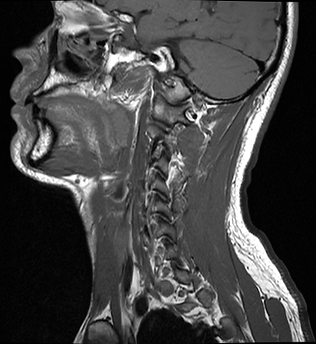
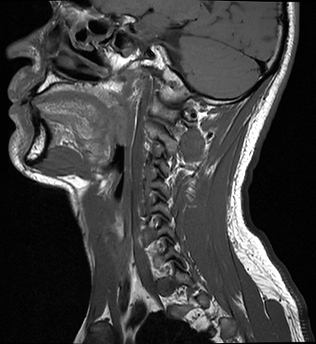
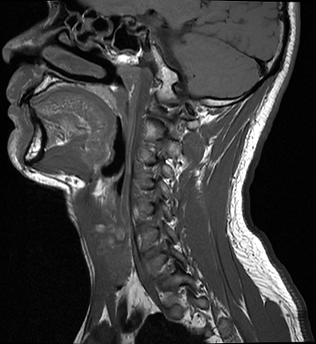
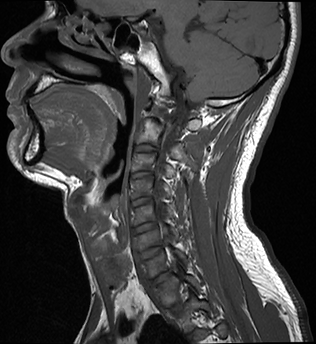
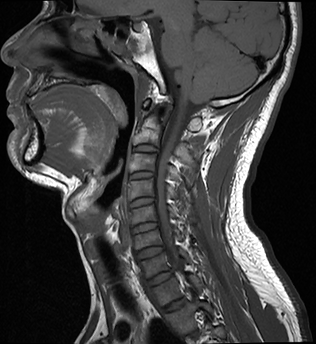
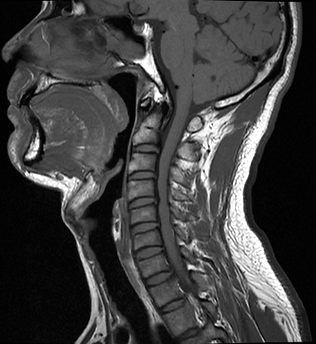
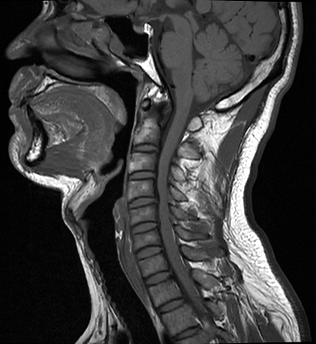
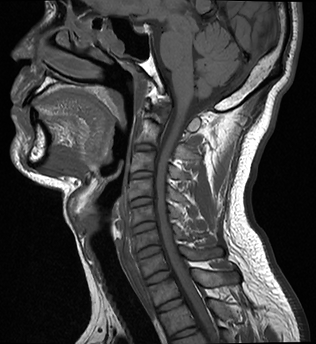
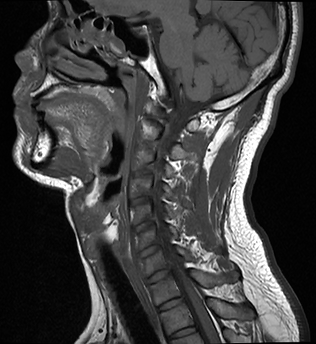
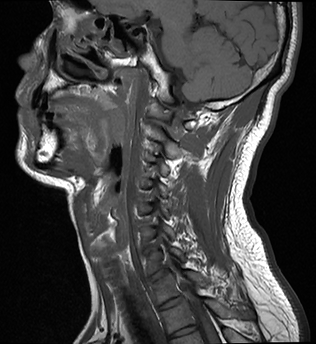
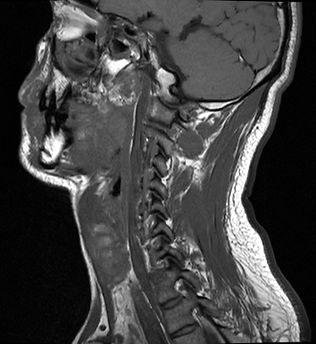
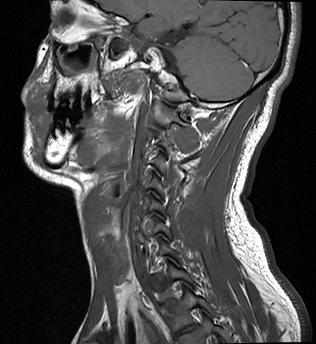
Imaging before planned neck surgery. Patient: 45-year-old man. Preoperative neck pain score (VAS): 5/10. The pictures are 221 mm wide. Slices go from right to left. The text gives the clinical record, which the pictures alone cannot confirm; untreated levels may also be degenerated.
- Cervical spine, sagittal T1-weighted MRI.
- The clinical diagnosis was symptomatic cervical spondylosis.
- The levels chosen for surgery are C3/C4, C4/C5 and C5/C6.
- The patient went on to ACDF at C3/C4, C4/C5 and C5/C6.